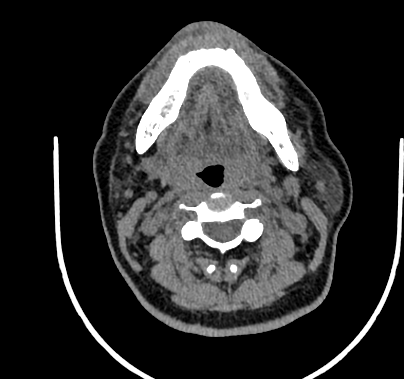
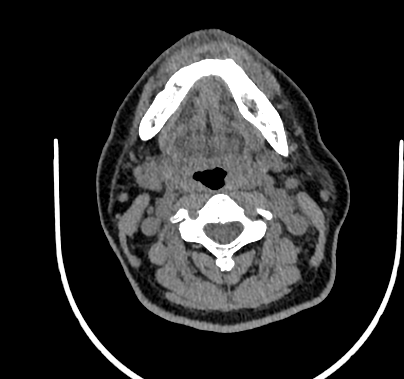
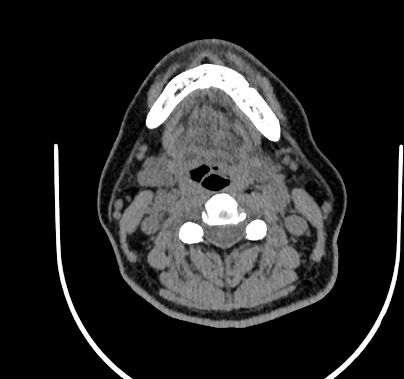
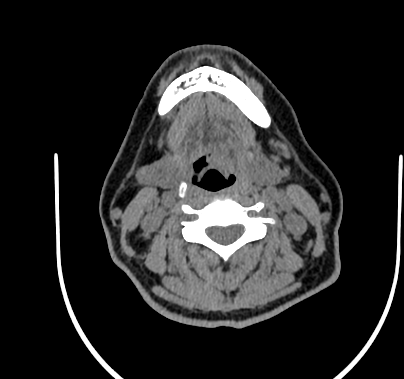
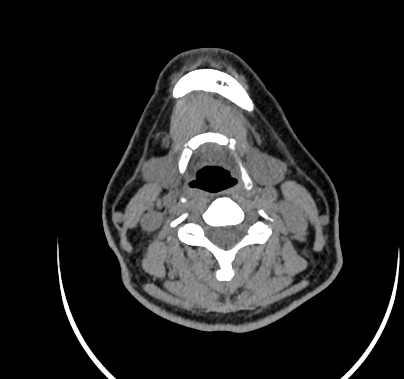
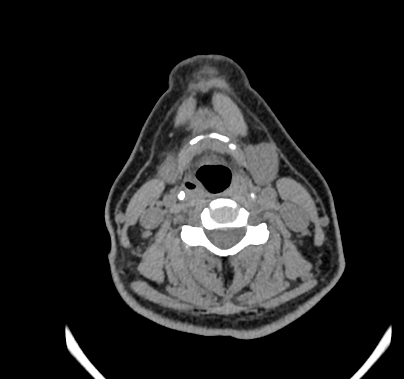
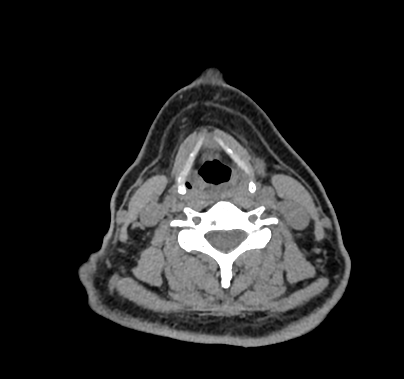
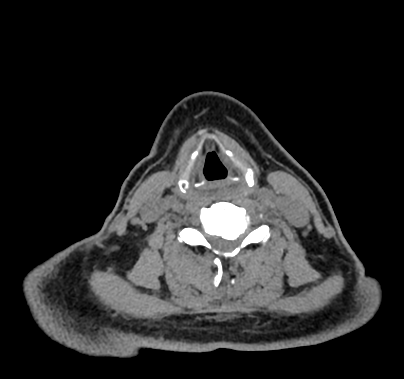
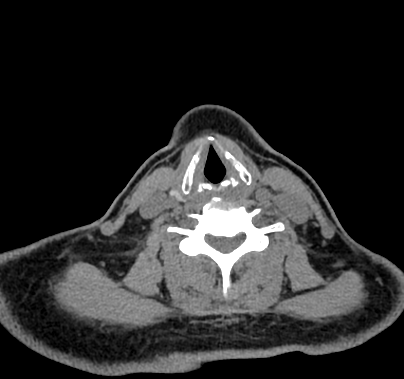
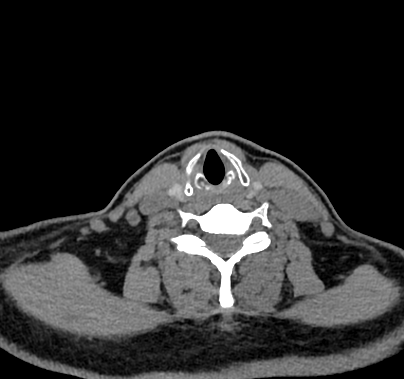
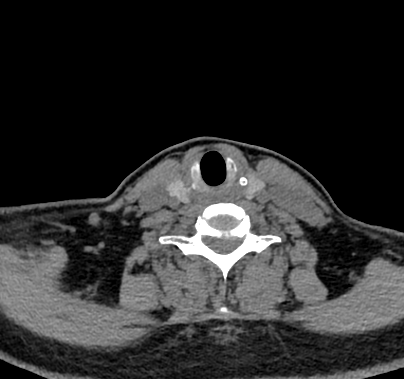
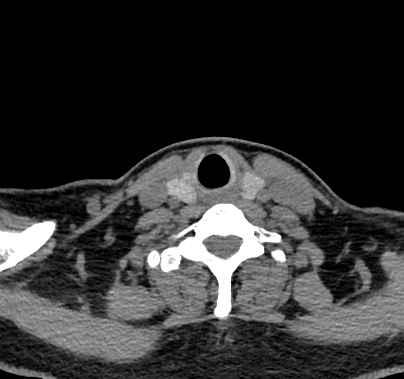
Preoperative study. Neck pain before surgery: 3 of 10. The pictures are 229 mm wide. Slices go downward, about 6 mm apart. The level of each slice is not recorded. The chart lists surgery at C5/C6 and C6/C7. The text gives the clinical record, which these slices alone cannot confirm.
- Cervical spine, axial CT.
- Diagnosis: cervical spondylosis.
- Treatment: anterior cervical discectomy and fusion (ACDF).